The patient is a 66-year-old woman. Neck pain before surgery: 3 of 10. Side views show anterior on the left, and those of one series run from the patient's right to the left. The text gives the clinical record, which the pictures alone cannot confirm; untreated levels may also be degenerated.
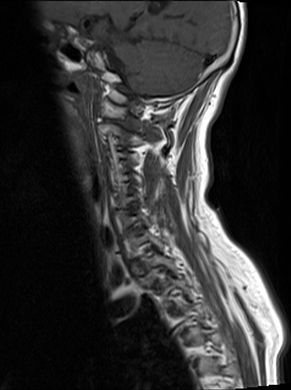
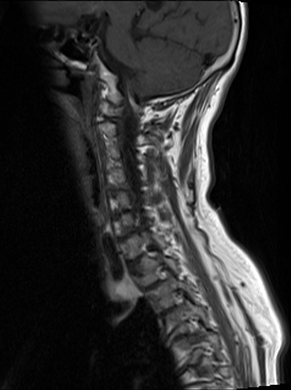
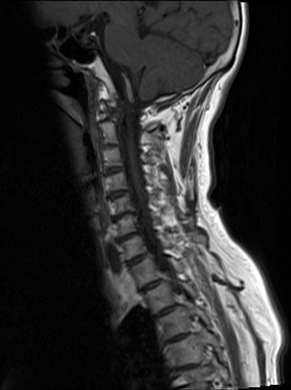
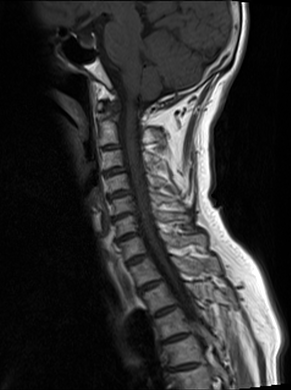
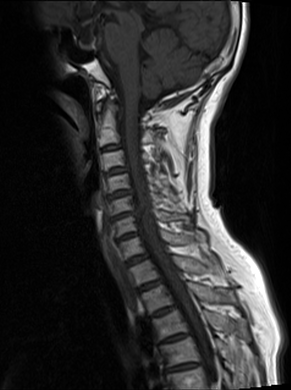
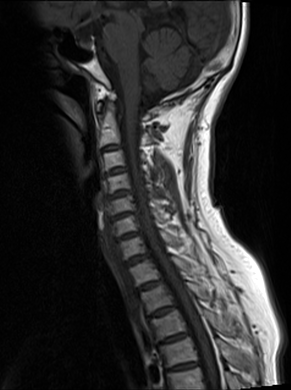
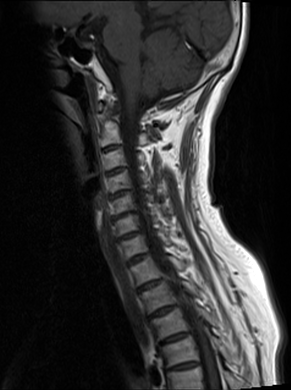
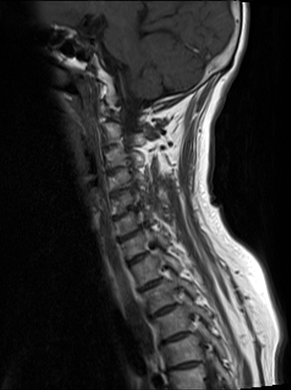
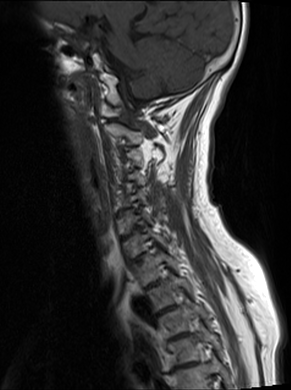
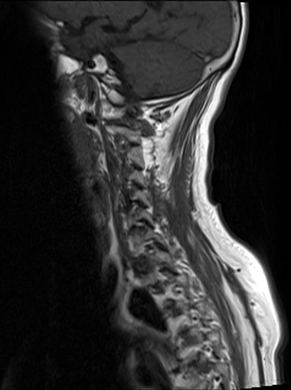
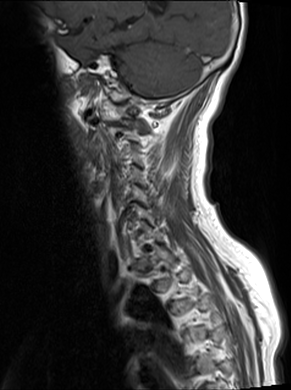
Images 1 to 11: sagittal T1-weighted MRI.
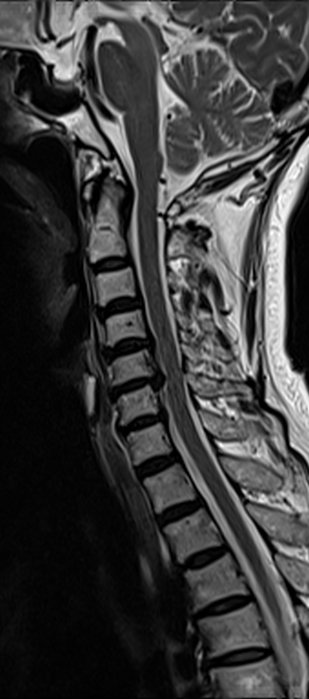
Image 12: T2-weighted MRI in the sagittal plane.
The clinical diagnosis was cervical spondylosis. Three disc levels were treated: C4/C5, C5/C6 and C6/C7.